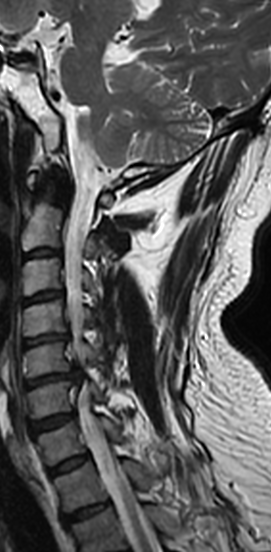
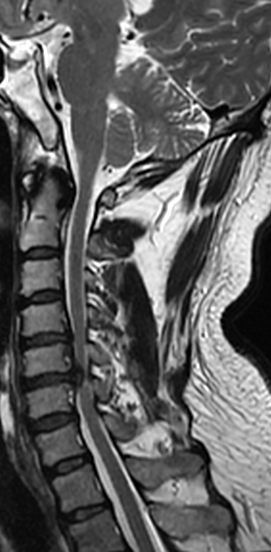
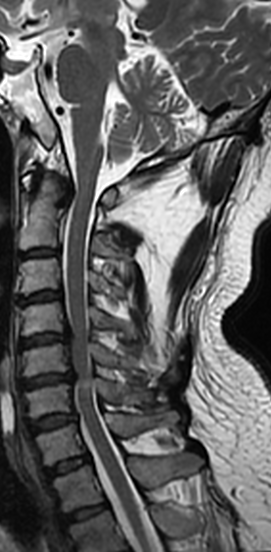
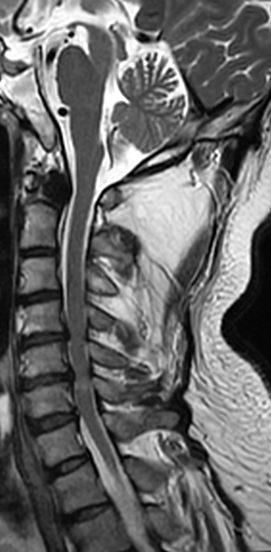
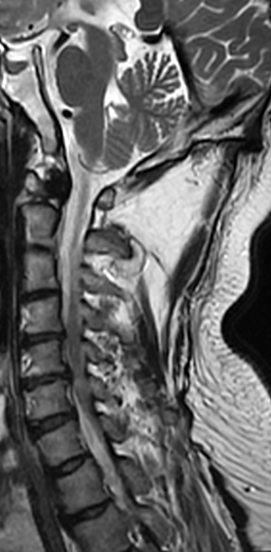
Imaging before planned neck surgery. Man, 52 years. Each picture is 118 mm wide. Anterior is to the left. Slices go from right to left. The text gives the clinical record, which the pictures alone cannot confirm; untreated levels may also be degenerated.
- T2-weighted MRI in the sagittal plane of the cervical spine.
- Clinical diagnosis: cervical spondylosis.
- Two disc levels were treated: C4-C5 and C5-C6.
- Surgery was anterior cervical discectomy and fusion at C4-C5 and C5-C6.